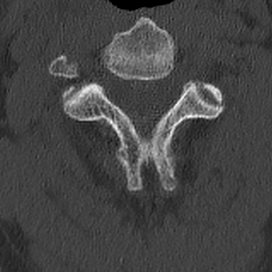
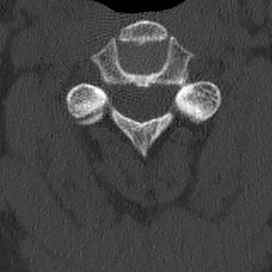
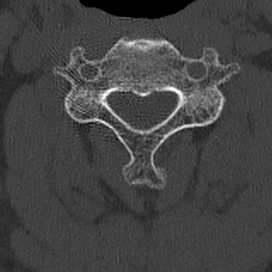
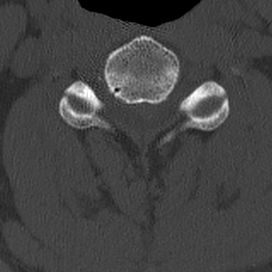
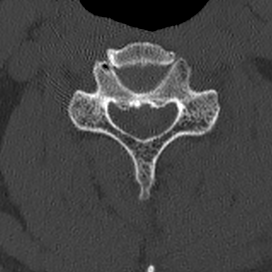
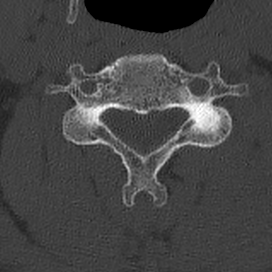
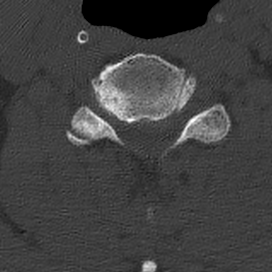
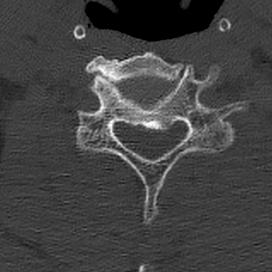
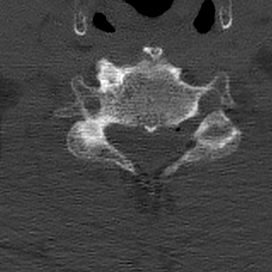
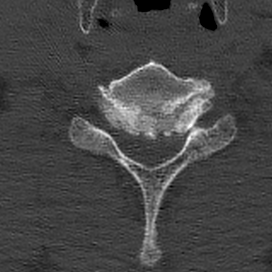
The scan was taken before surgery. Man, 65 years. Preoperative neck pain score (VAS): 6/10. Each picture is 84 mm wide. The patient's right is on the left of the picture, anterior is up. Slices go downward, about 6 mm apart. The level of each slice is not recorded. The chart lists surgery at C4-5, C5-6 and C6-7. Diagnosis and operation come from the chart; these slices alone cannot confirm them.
Study: Axial CT of the cervical spine.
The clinical diagnosis was cervical spondylosis with both myelopathy and radiculopathy.